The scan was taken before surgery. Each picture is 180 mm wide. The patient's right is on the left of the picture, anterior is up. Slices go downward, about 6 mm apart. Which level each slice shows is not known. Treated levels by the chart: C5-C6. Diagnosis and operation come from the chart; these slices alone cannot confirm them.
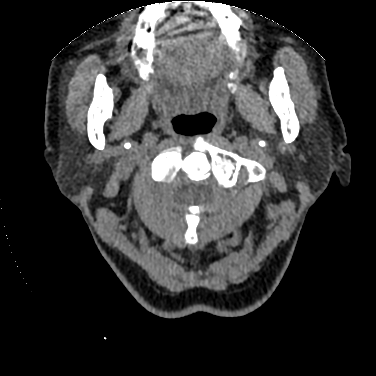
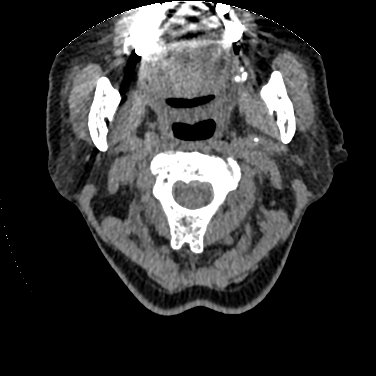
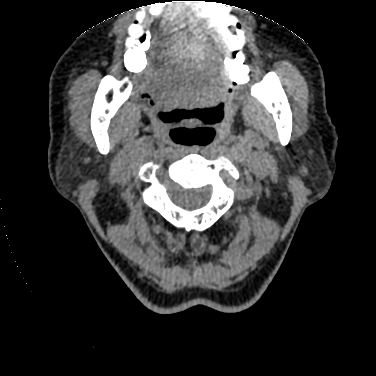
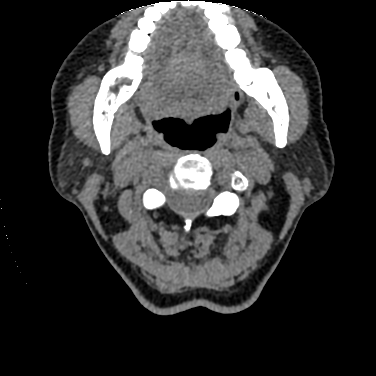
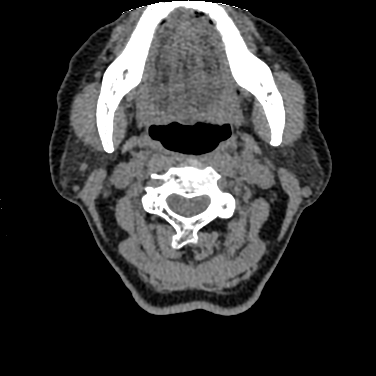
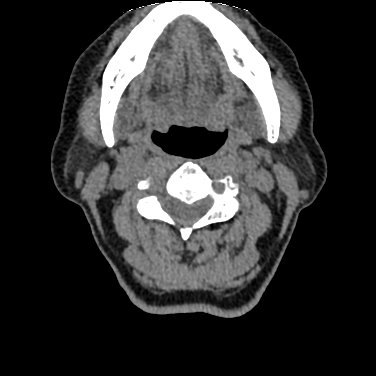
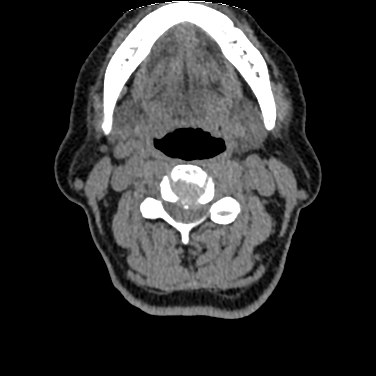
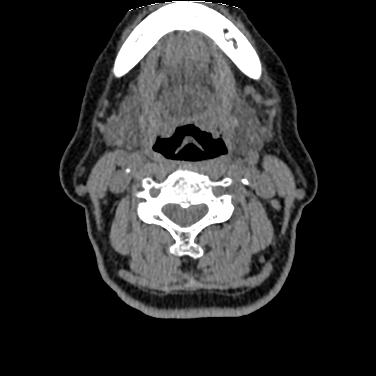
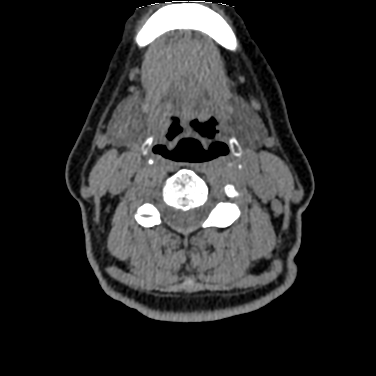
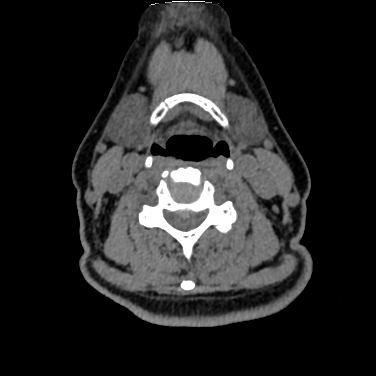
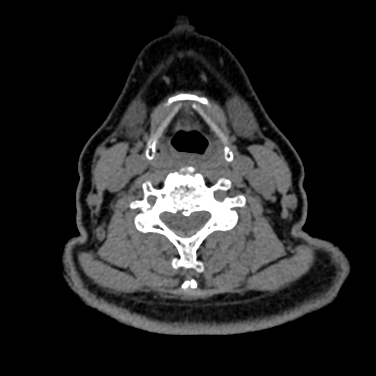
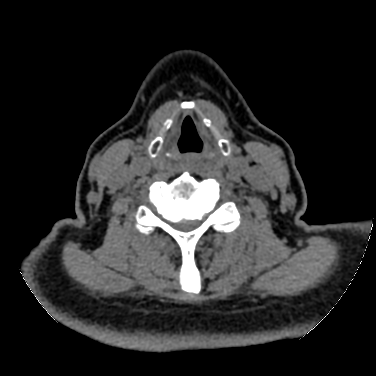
This is a transverse CT of the neck. The clinical diagnosis was spondylosis of the cervical spine. Treatment: ACDF.